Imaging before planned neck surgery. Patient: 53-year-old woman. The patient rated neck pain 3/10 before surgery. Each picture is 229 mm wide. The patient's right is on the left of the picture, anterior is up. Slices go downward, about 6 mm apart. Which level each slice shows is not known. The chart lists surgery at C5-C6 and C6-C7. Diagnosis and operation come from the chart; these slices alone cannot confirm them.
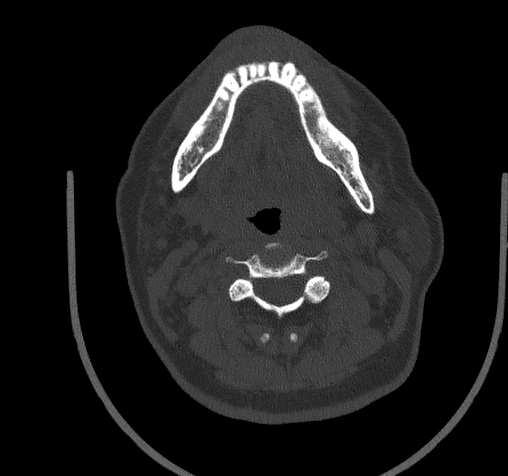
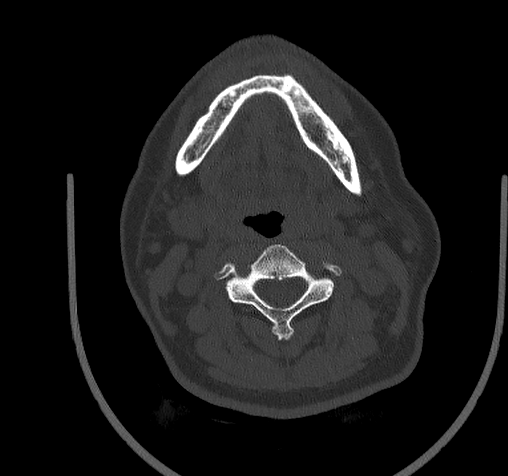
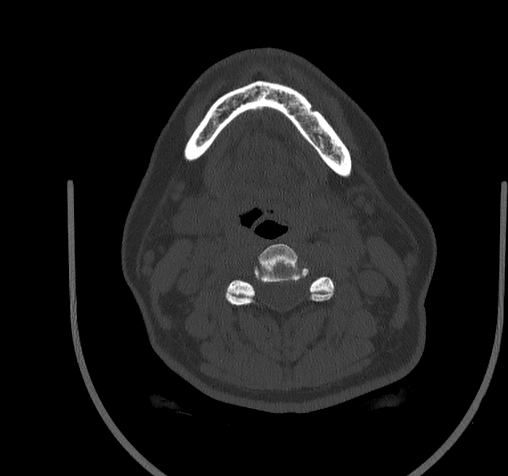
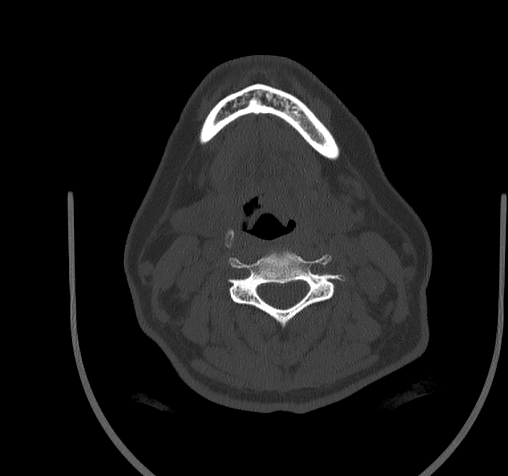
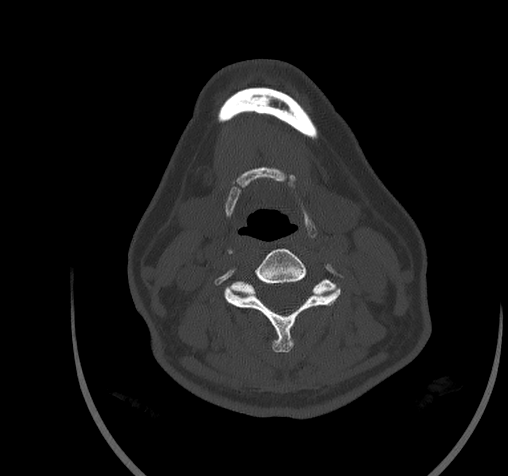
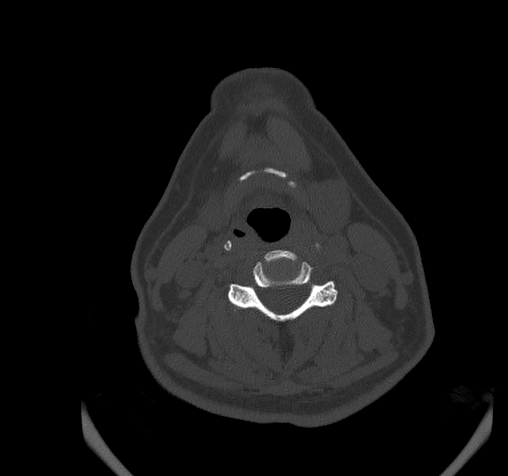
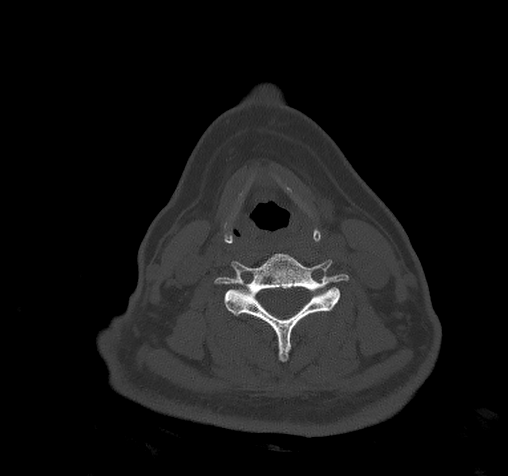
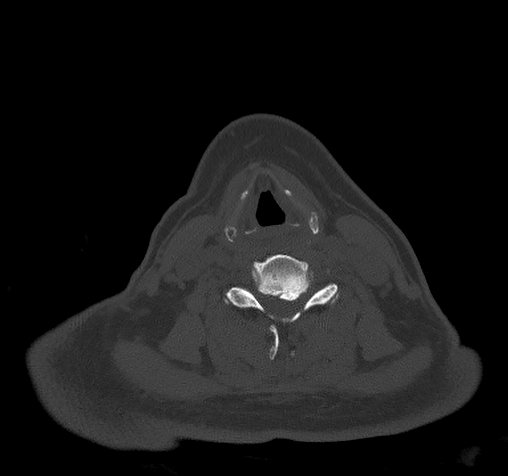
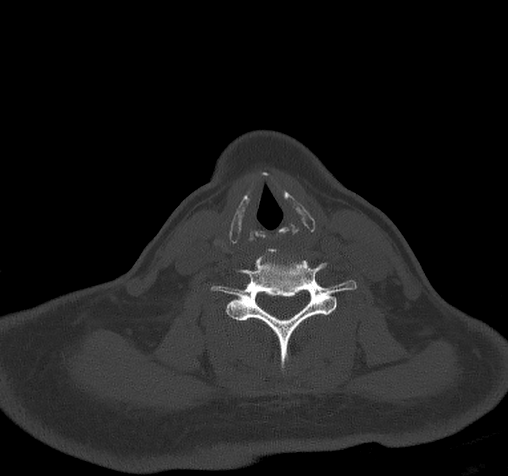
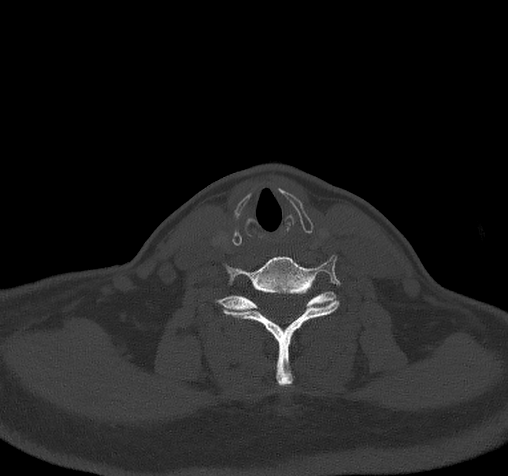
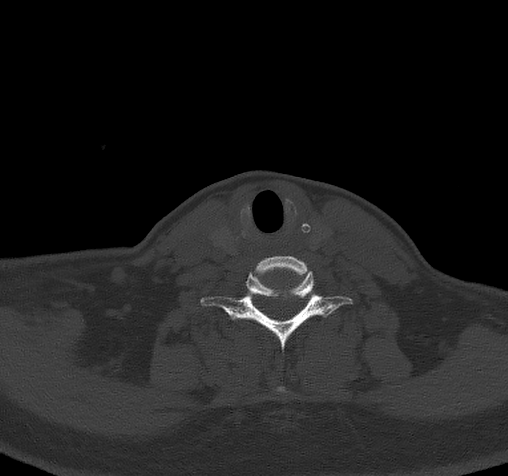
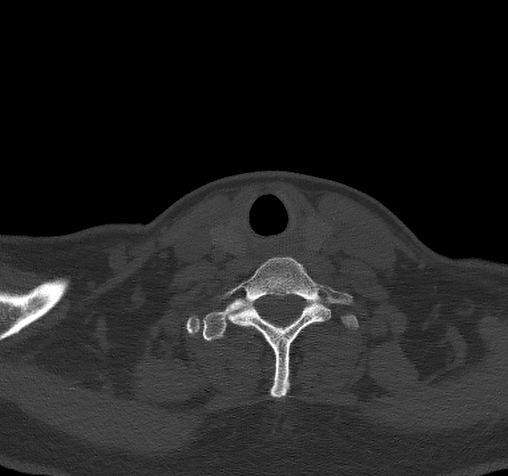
Study: Axial CT in a bone window of the cervical spine.
The patient has symptomatic cervical spondylosis.